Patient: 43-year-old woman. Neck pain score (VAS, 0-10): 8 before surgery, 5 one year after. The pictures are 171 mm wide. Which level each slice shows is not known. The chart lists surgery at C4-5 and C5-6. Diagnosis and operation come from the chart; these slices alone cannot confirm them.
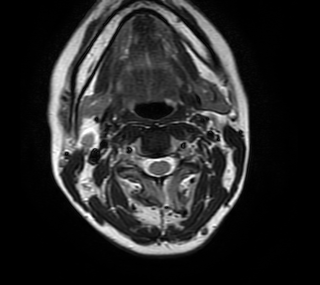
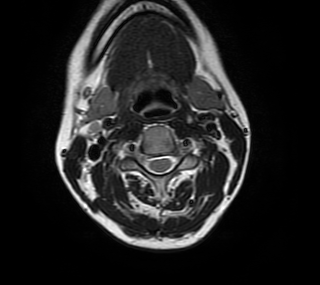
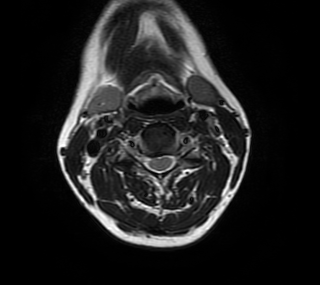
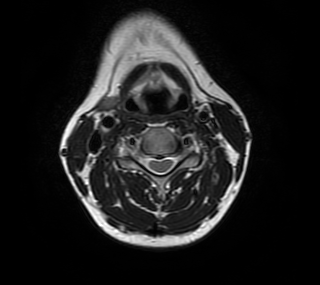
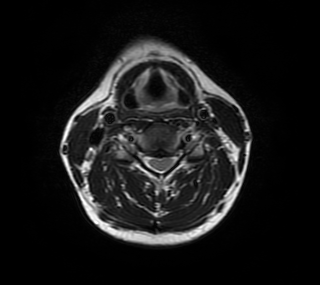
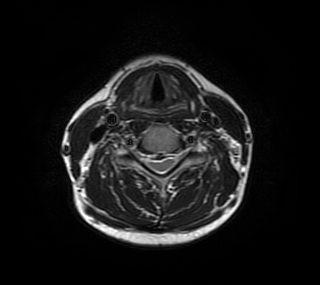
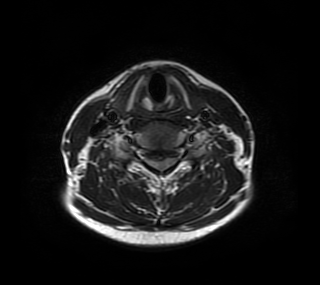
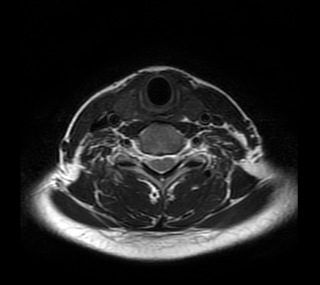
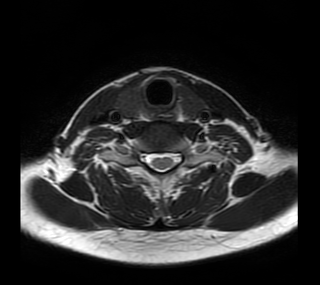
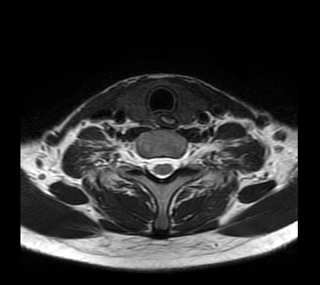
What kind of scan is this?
Transverse T2 MRI of the cervical spine.
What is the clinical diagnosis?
Mixed cervical spondylotic myelopathy and radiculopathy.
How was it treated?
The patient went on to anterior discectomy and fusion.